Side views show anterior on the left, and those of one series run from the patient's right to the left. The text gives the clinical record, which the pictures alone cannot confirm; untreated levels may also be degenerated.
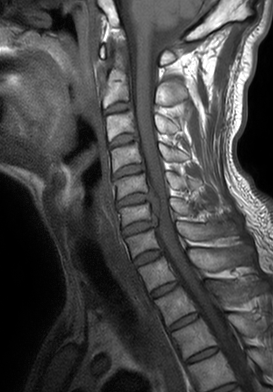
Image 1: sagittal T1 MRI.
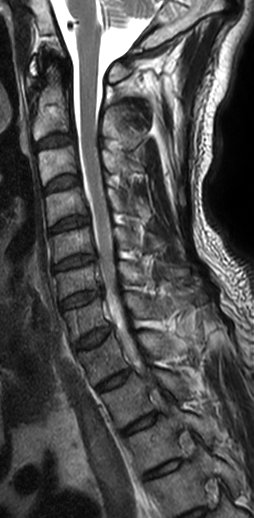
Image 2: sagittal T2-weighted MRI.
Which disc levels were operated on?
C5-C6 and C6-C7.
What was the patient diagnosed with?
Spondylosis of the cervical spine.
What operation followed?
Treatment: anterior corpectomy and fusion of C6 (C5-C6 and C6-C7).